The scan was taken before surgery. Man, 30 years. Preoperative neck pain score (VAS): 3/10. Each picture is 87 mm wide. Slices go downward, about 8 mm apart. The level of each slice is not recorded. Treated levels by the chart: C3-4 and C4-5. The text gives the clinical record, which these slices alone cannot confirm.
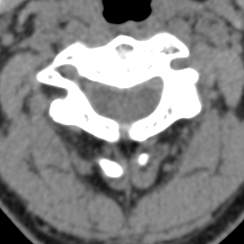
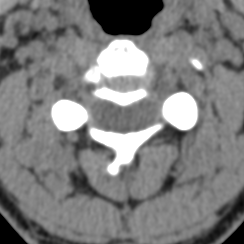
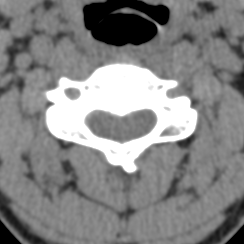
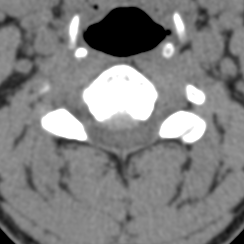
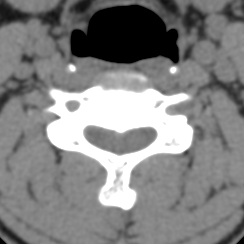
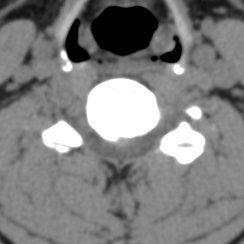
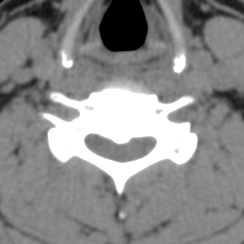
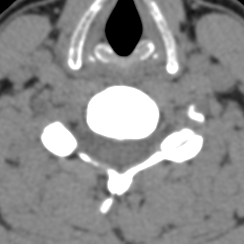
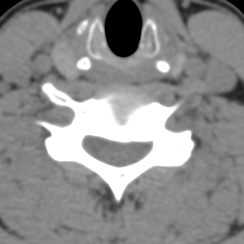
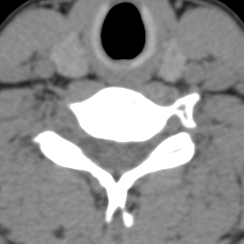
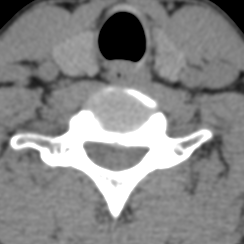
- Cervical spine, transverse CT.
- The patient has symptomatic cervical spondylosis.
- Treatment: ACDF.